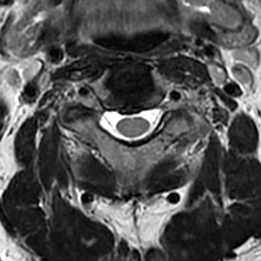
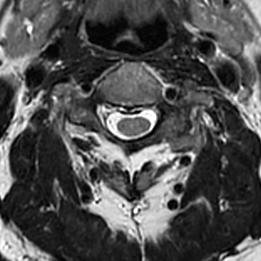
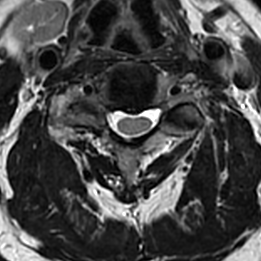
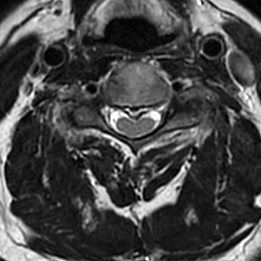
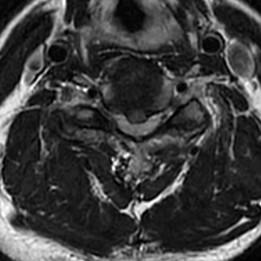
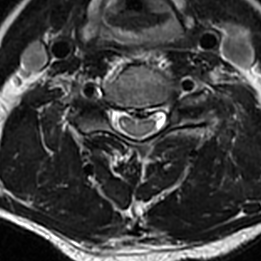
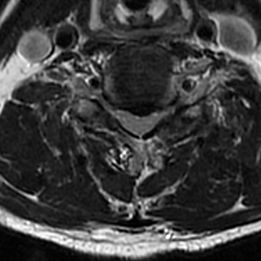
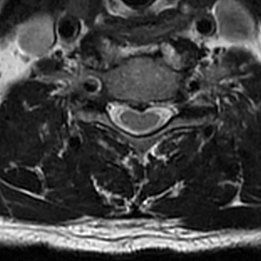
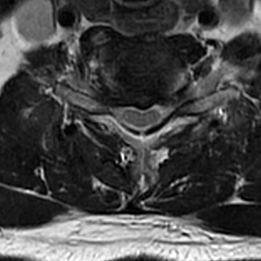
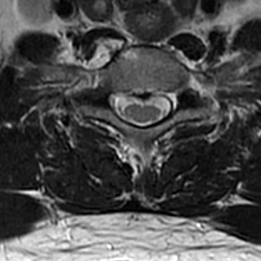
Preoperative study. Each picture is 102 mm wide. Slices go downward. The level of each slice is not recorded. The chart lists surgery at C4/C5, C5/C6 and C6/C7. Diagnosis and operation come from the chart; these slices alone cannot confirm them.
{"study": "transverse T2 MRI", "clinical_diagnosis": "symptomatic cervical spondylosis", "operation": "anterior cervical discectomy and fusion (ACDF)"}